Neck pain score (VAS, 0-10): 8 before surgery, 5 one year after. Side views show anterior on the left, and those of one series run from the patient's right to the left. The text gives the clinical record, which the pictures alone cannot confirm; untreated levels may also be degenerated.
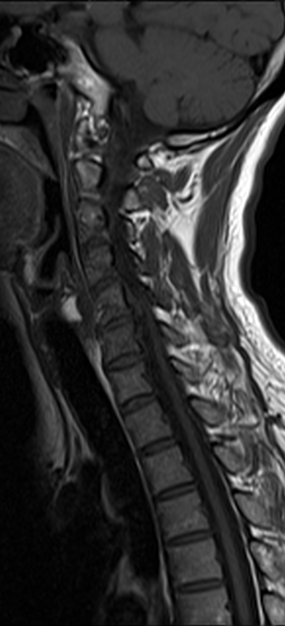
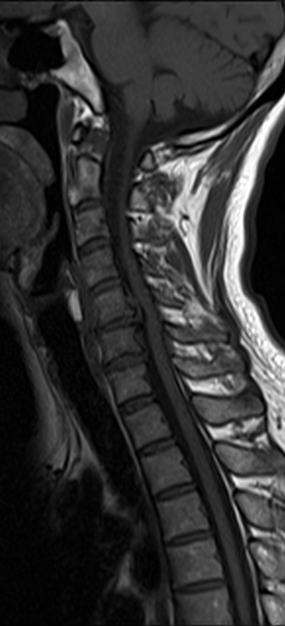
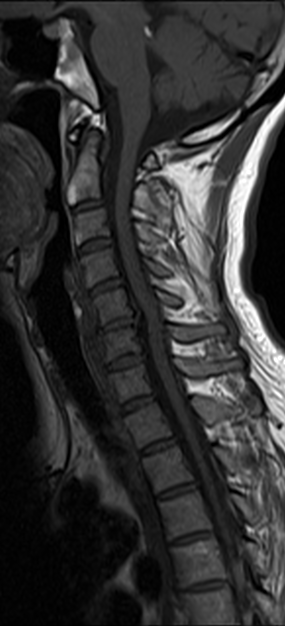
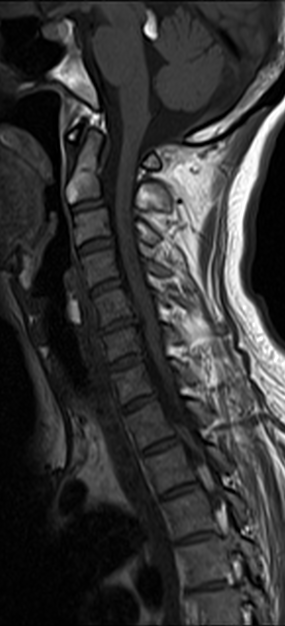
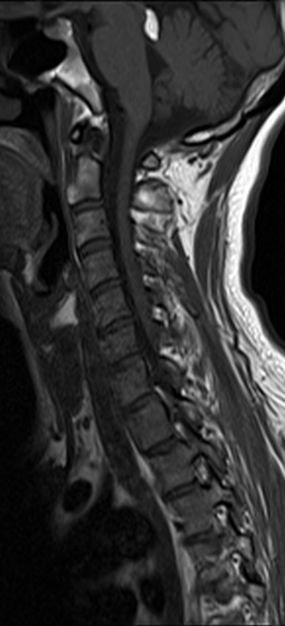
Images 1 to 5: T1-weighted MRI in the sagittal plane.
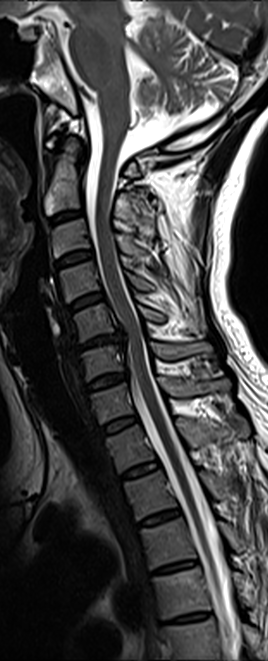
Image 6: sagittal T2-weighted MRI.
{"study": "cervical spine", "clinical_diagnosis": "cervical spondylosis", "levels": ["C5-6"], "operation": "anterior cervical discectomy and fusion (ACDF)"}